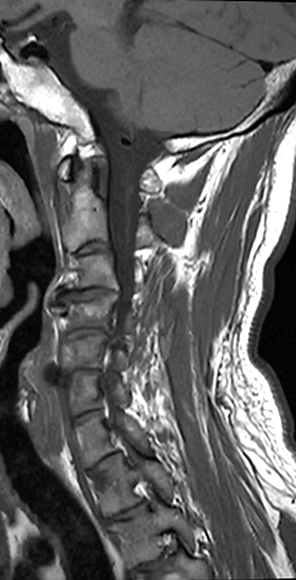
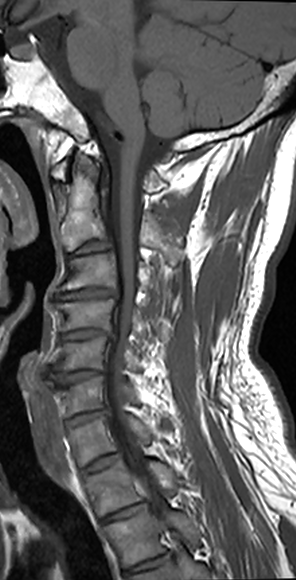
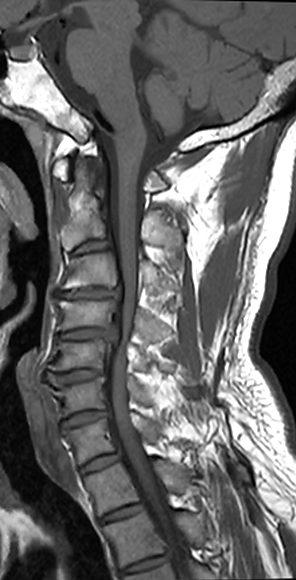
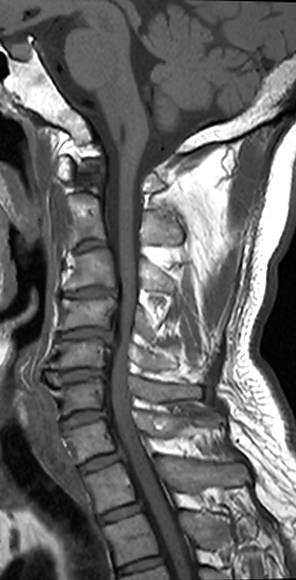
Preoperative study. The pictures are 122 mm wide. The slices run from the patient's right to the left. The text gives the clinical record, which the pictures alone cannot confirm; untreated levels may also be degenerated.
{"study": "sagittal T1-weighted MRI", "clinical_diagnosis": "cervical spondylosis", "levels": ["C4-5"], "operation": "anterior discectomy and fusion"}